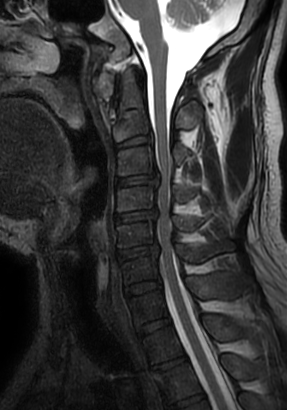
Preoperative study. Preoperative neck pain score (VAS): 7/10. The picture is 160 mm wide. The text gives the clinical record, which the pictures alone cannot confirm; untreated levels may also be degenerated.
Study: Sagittal T2-weighted MRI of the cervical spine.
The patient has spondylosis of the cervical spine. Three disc levels were treated: C3/C4, C4/C5 and C5/C6. Treatment: anterior cervical discectomy and fusion, C3/C4, C4/C5 and C5/C6.